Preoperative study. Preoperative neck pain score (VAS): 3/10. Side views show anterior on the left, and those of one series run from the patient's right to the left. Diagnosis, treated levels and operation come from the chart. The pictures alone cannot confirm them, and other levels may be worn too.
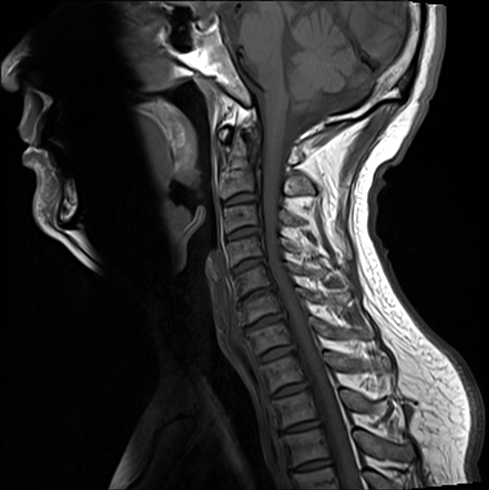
Image 1: sagittal T1 MRI.
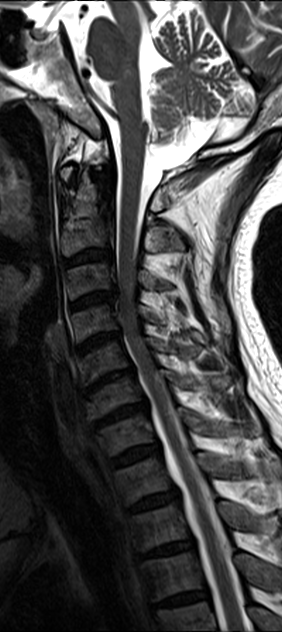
Image 2: sagittal T2 MRI.
{"study": "cervical spine", "clinical_diagnosis": "spondylosis of the cervical spine", "levels": ["C4-5", "C5-6", "C6-7"], "operation": "combined ACDF and ACCF"}